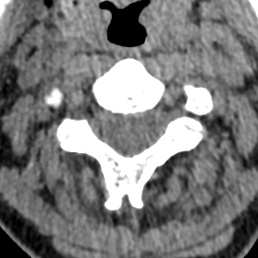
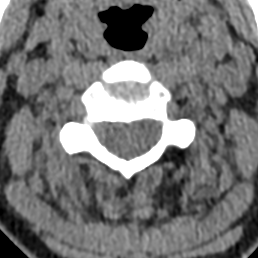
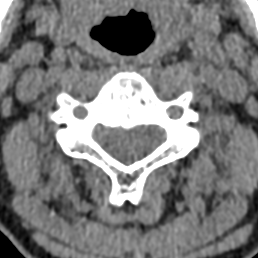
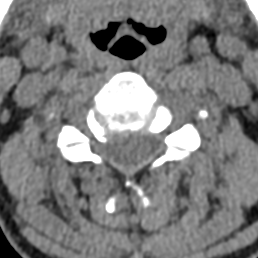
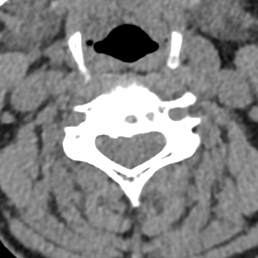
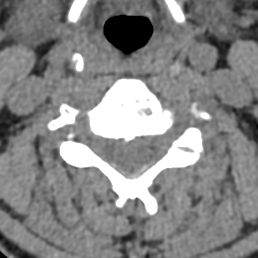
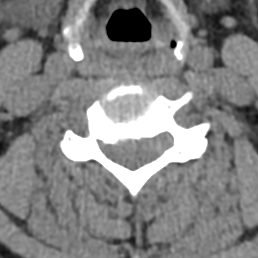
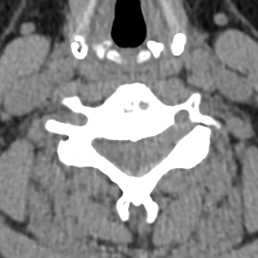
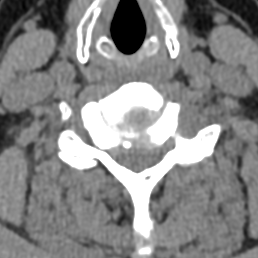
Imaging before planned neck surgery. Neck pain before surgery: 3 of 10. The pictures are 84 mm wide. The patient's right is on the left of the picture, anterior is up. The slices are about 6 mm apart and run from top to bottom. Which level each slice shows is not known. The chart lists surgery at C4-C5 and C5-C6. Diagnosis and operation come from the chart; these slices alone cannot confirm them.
- Axial CT of the cervical spine.
- The patient has symptomatic cervical spondylosis.
- Surgery was anterior cervical discectomy and fusion.